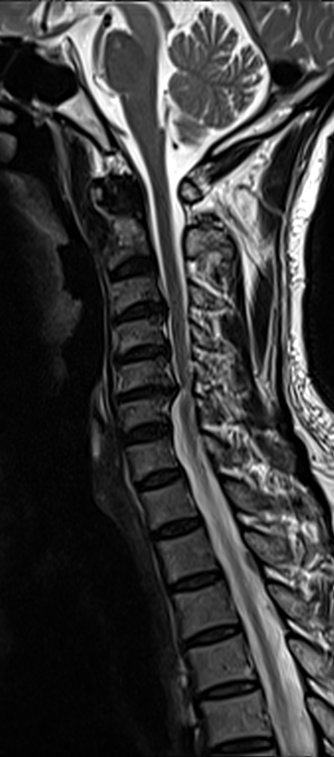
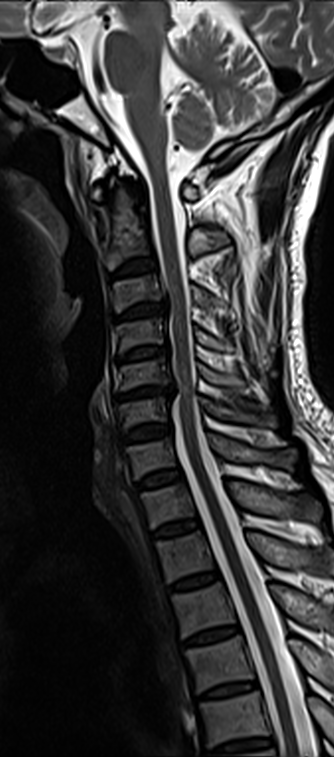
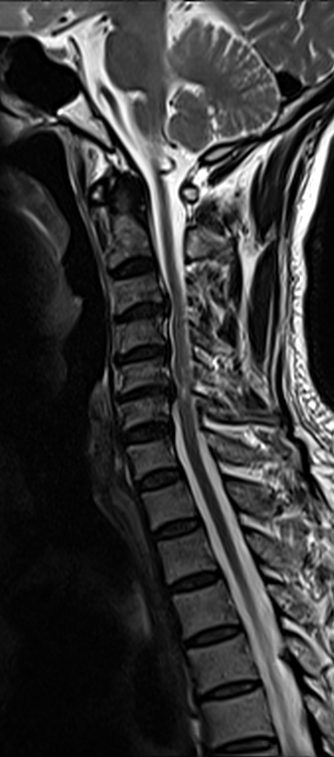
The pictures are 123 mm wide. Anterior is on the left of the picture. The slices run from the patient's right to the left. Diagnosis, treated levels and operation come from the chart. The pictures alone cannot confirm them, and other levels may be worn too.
This is a T2-weighted MRI in the sagittal plane of the neck. Diagnosis: spondylosis of the cervical spine. The levels chosen for surgery are C3/C4, C4/C5 and C5/C6. Treatment: ACDF, C3/C4, C4/C5 and C5/C6.